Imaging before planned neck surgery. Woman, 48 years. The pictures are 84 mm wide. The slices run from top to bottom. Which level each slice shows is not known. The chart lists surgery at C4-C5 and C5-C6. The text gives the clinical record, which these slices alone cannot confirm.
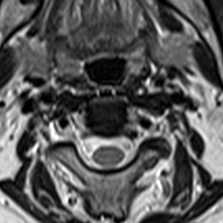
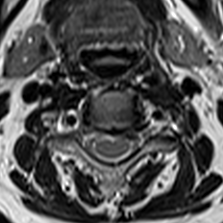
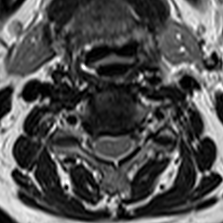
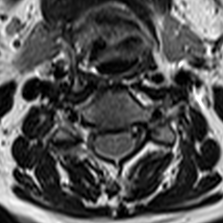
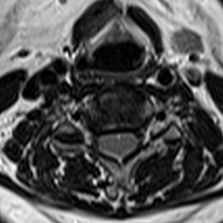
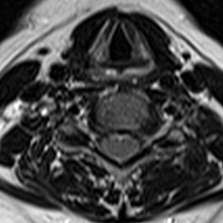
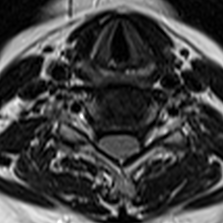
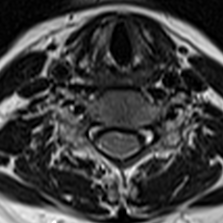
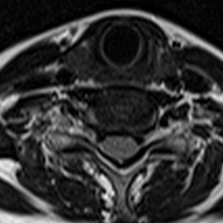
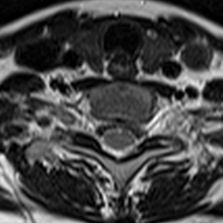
{"study": "axial T2-weighted MRI", "clinical_diagnosis": "spondylosis of the cervical spine", "operation": "anterior cervical discectomy and fusion"}